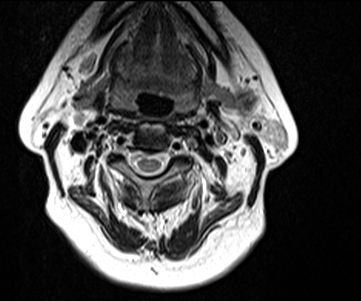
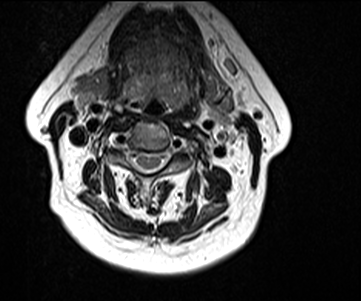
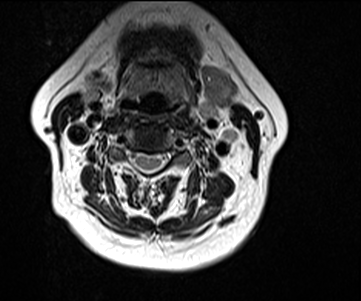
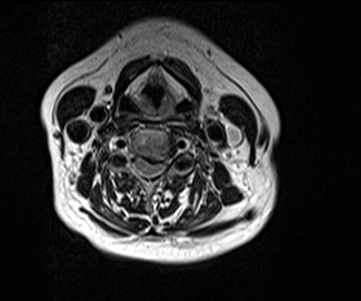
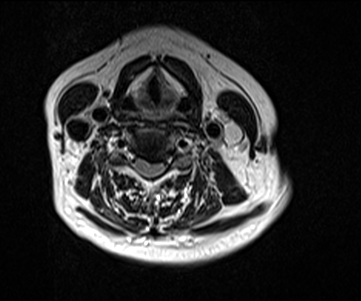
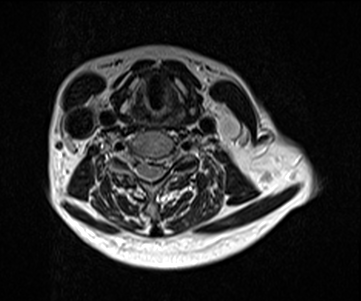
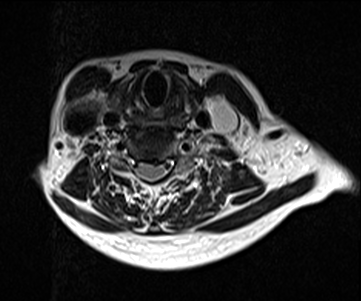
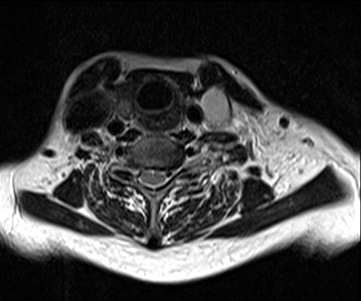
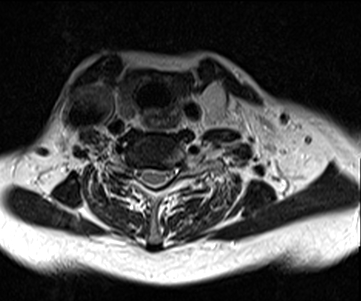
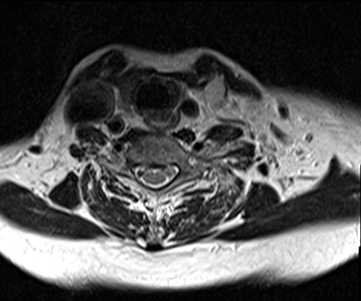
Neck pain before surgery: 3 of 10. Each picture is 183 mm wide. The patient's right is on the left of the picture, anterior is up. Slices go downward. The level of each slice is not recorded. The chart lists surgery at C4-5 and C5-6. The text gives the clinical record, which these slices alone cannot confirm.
Cervical spine, axial T2-weighted MRI. Diagnosis: spondylosis of the cervical spine. Treatment: anterior cervical discectomy and fusion.